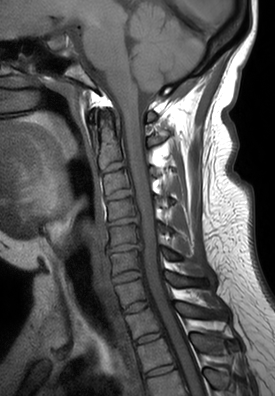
Image 1: T1-weighted MRI in the sagittal plane.
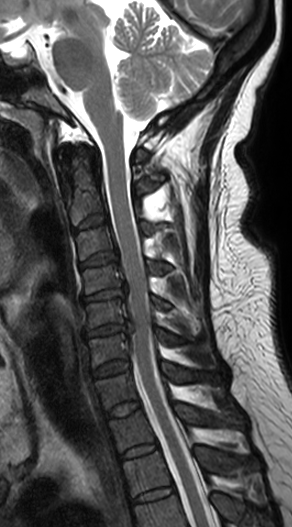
Image 2: sagittal T2 MRI.
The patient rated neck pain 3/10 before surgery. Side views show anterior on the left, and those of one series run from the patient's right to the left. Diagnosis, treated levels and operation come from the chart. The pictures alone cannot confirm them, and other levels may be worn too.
- The patient has spondylosis of the cervical spine.
- Two disc levels were treated: C4-5 and C5-6.
- Surgery was ACDF at C4-5 and C5-6.